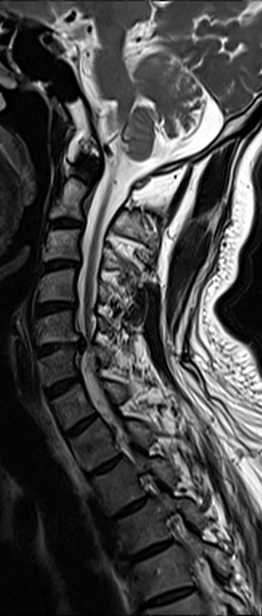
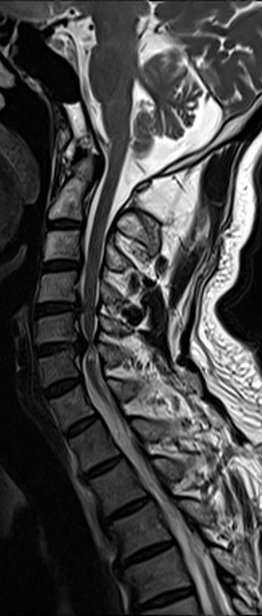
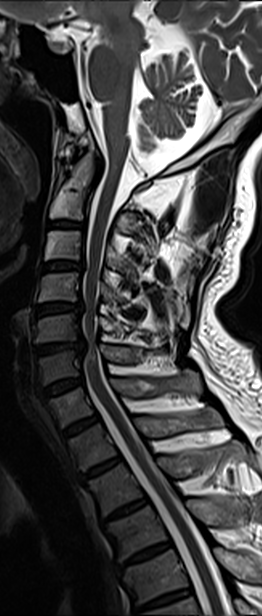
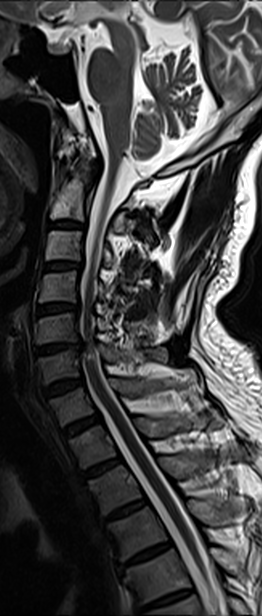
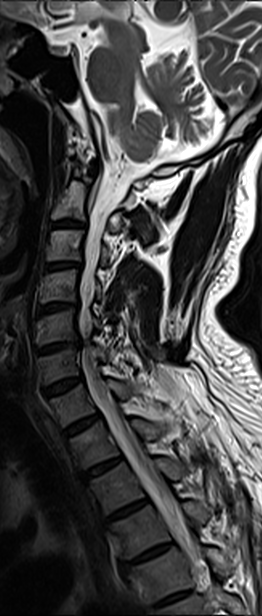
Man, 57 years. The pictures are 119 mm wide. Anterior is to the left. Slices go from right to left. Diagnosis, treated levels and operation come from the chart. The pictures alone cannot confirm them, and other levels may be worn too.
T2-weighted MRI in the sagittal plane of the cervical spine. The patient has spondylosis of the cervical spine. Surgery treated C4-5 and C5-6. Treatment: anterior corpectomy and fusion of C5 (C4-5 and C5-6).